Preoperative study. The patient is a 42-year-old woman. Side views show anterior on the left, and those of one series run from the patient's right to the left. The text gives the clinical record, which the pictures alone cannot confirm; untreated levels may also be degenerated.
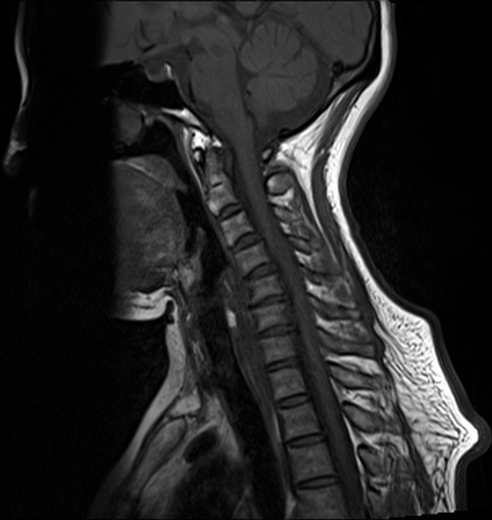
Image 1: T1-weighted MRI in the sagittal plane.
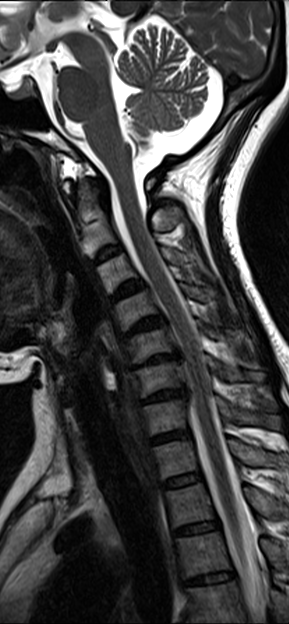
Image 2: sagittal T2 MRI.
The clinical diagnosis was cervical spondylosis. The treated level is C5-6. Surgery was anterior discectomy and fusion at C5-6.